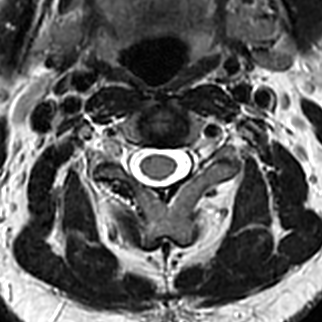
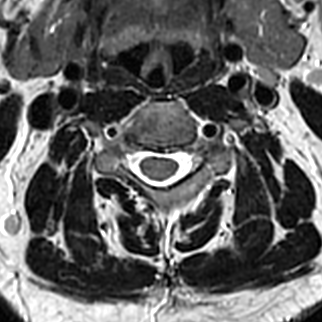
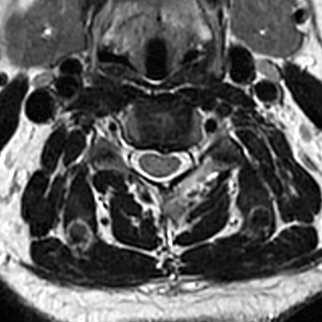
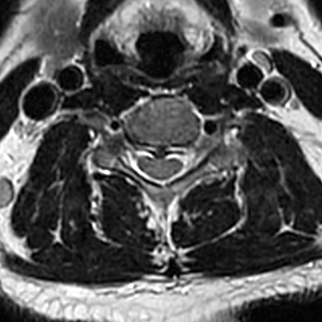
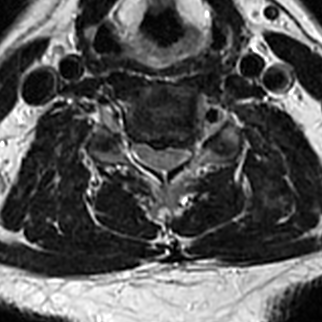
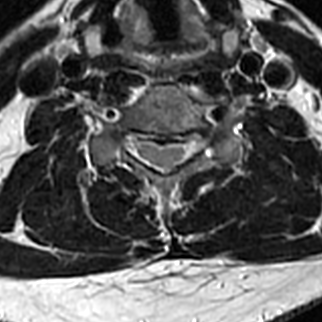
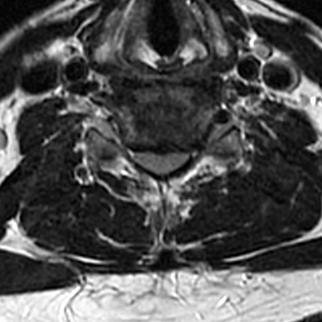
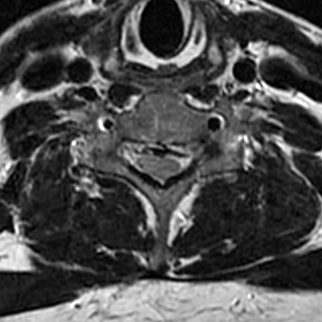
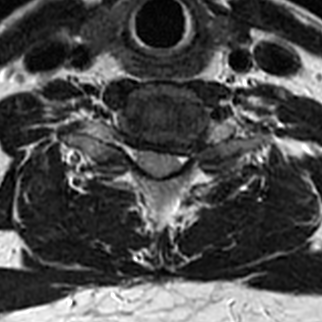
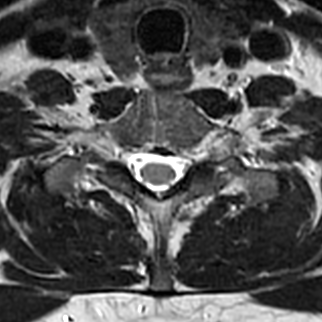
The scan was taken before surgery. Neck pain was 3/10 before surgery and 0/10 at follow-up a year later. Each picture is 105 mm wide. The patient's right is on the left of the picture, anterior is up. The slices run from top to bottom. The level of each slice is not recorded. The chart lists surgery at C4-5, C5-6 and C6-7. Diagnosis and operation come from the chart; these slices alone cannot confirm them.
Cervical spine, transverse T2 MRI. Clinical diagnosis: cervical spondylotic myeloradiculopathy. Surgery was anterior discectomy and fusion.